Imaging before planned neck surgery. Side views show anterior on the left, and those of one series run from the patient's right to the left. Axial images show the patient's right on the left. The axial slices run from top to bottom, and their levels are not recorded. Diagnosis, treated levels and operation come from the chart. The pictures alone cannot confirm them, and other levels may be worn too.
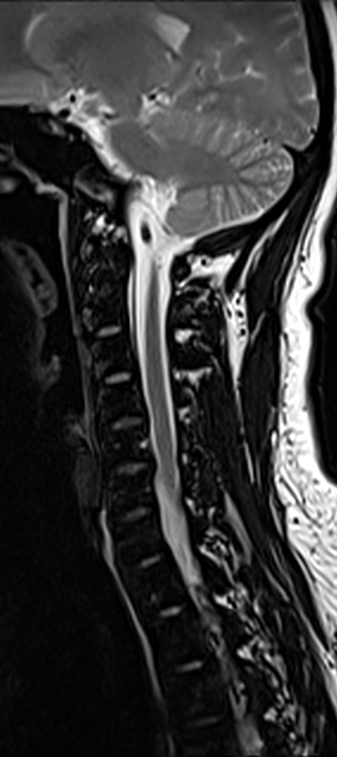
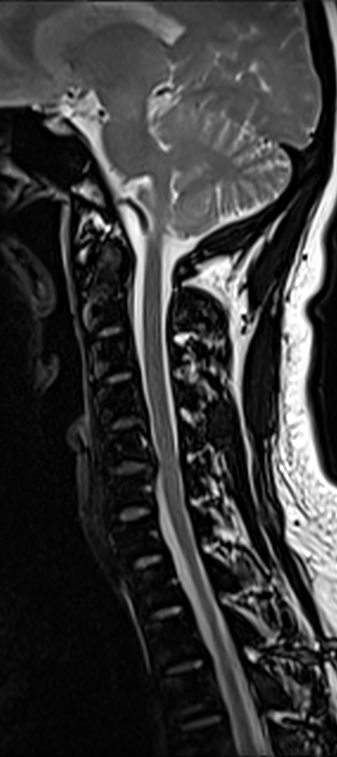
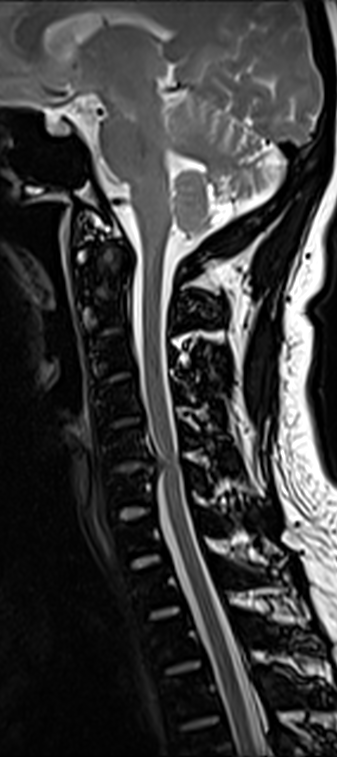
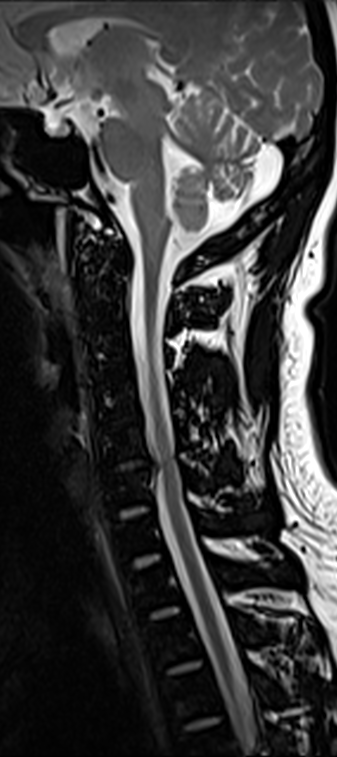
Images 1 to 4: sagittal T2-weighted MRI.
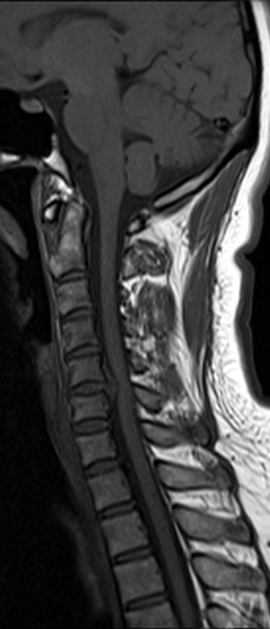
Image 5: T1-weighted MRI in the sagittal plane.
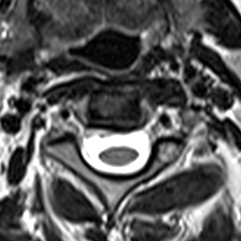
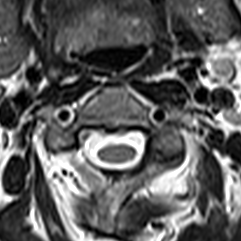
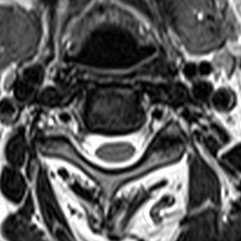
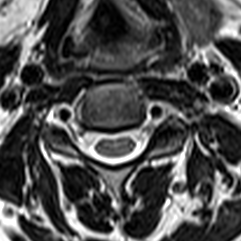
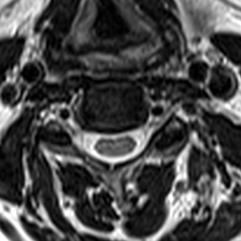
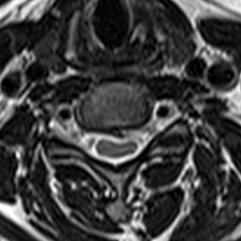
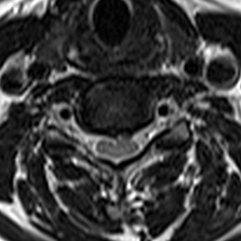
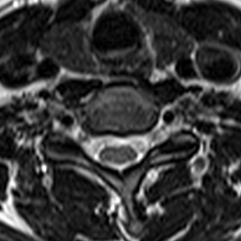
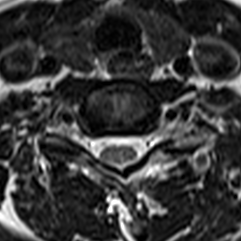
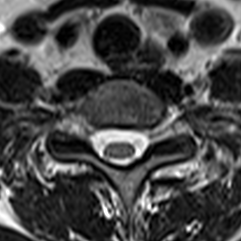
Images 6 to 15: axial T2-weighted MRI.
Clinical diagnosis: symptomatic cervical spondylosis. The treated level is C5-C6. Surgery was anterior discectomy and fusion at C5-C6.